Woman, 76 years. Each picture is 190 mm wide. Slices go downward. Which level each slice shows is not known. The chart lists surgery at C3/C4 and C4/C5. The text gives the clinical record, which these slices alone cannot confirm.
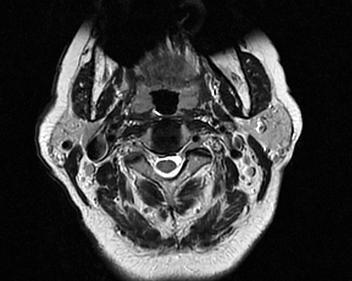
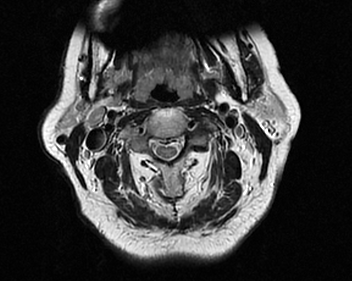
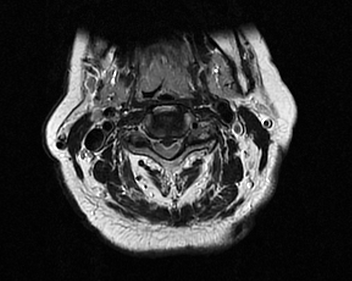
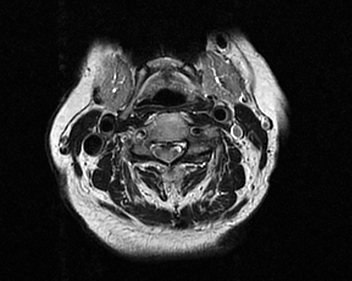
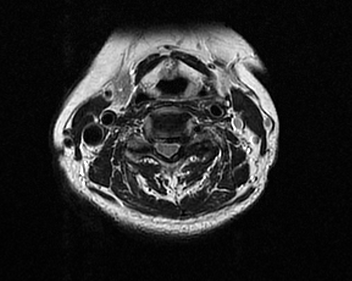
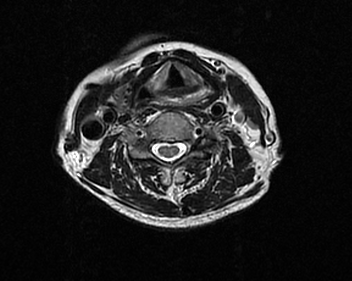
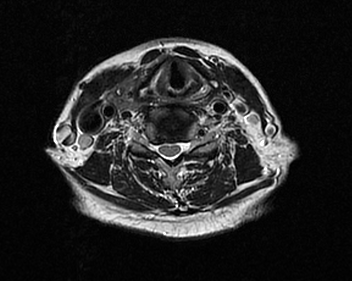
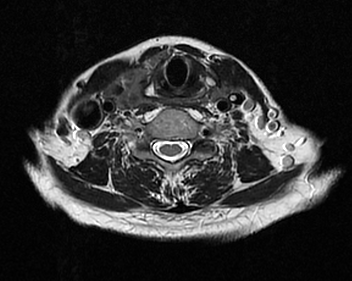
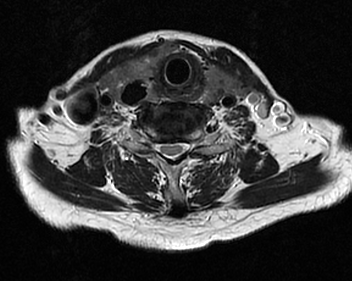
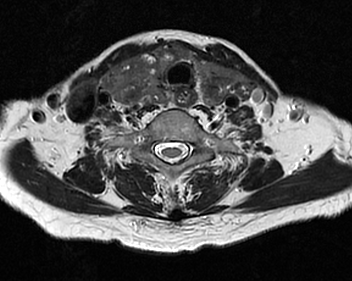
Study: This is an axial T2-weighted MRI of the neck.
The patient has spondylosis of the cervical spine.